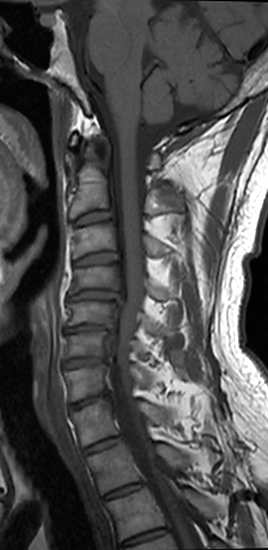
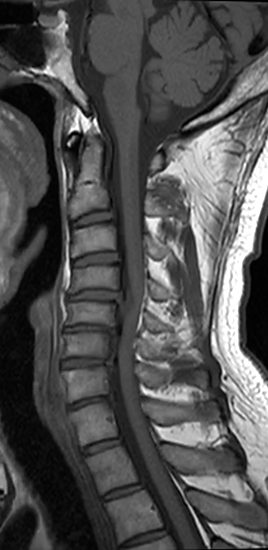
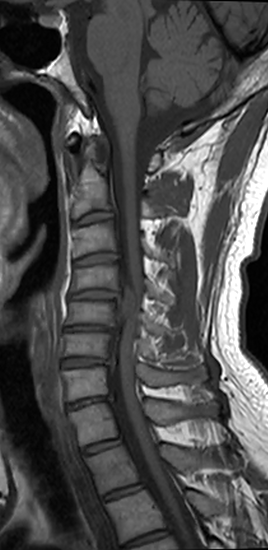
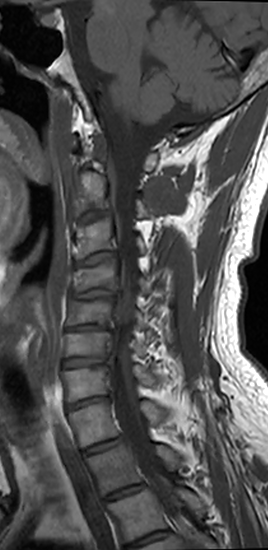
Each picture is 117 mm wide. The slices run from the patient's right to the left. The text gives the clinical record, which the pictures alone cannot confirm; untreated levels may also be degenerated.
{"study": "T1-weighted MRI in the sagittal plane", "clinical_diagnosis": "cervical spondylotic myeloradiculopathy", "levels": ["C4-5", "C5-6"], "operation": "ACCF"}